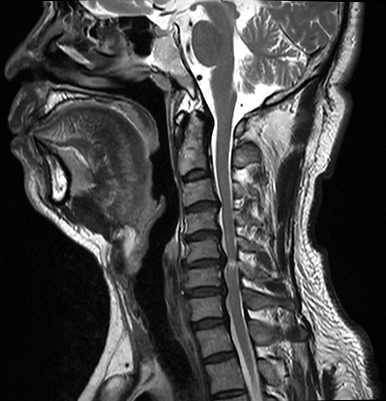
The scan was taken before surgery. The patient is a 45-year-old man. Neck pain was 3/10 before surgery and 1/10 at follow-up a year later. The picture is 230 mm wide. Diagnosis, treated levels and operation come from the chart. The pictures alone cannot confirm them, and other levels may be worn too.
{"study": "T2-weighted MRI in the sagittal plane", "clinical_diagnosis": "spondylosis of the cervical spine", "levels": ["C5-6", "C6-7"], "operation": "anterior cervical discectomy and fusion (ACDF)"}